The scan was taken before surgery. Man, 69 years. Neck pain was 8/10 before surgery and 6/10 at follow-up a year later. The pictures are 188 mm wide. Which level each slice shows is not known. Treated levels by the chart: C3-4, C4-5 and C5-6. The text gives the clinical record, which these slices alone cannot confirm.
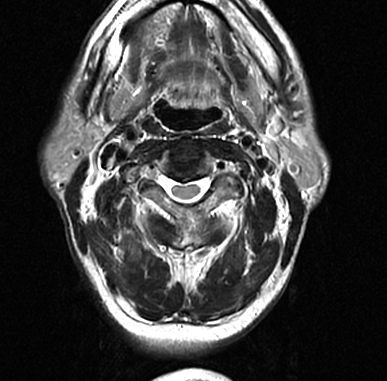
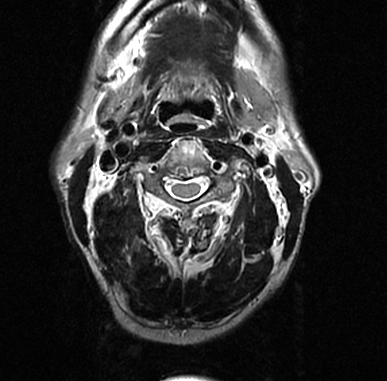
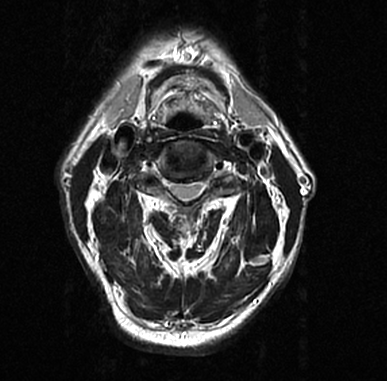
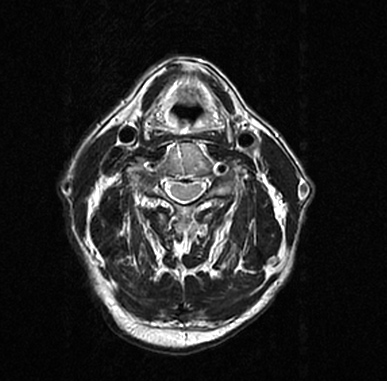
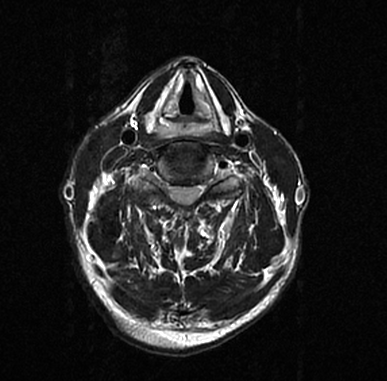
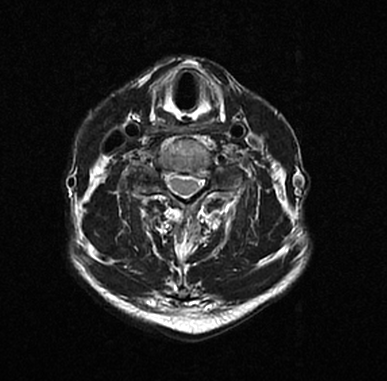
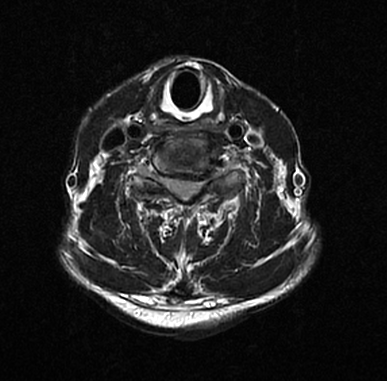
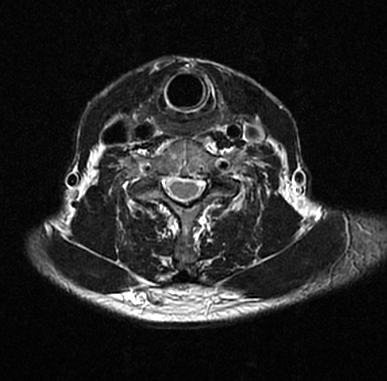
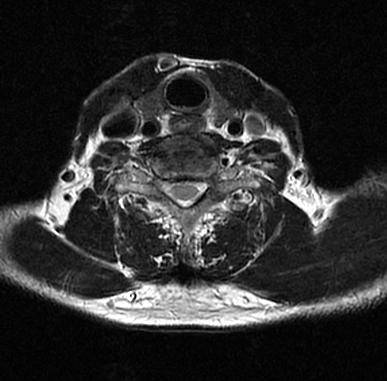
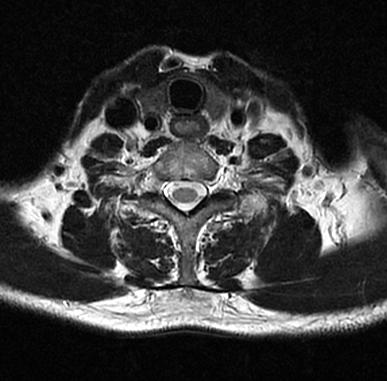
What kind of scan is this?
T2-weighted MRI in the axial plane of the cervical spine.
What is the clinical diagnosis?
Symptomatic cervical spondylosis.
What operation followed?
Treatment: ACDF.